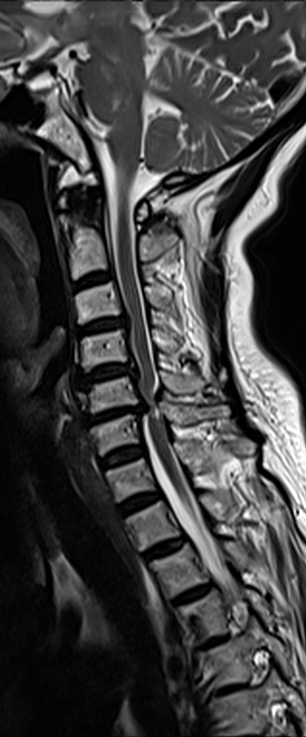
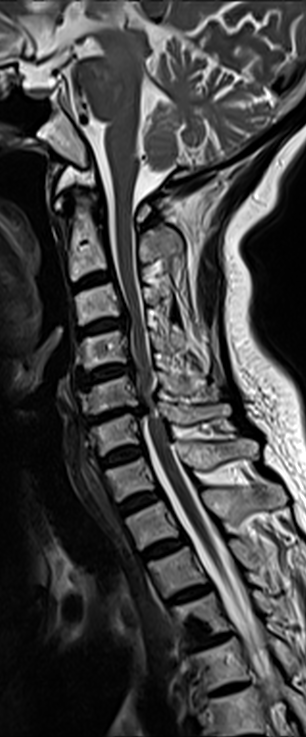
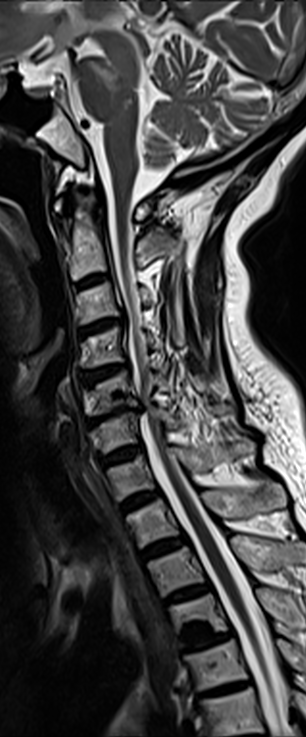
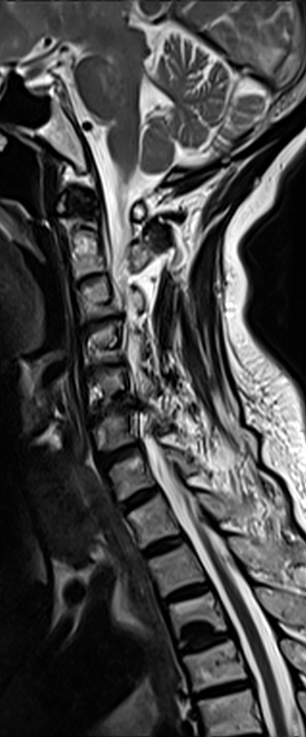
Images 1 to 4: sagittal T2 MRI.
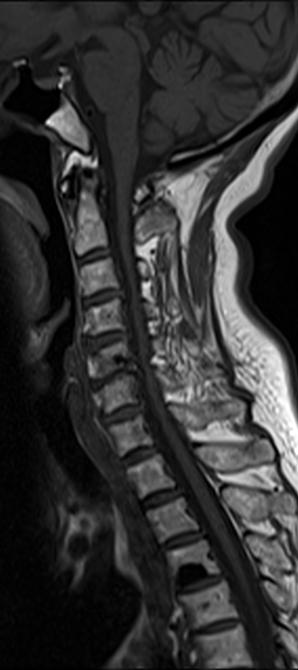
Image 5: sagittal T1 MRI.
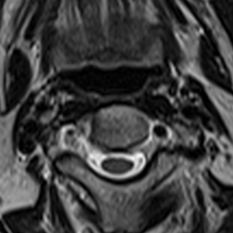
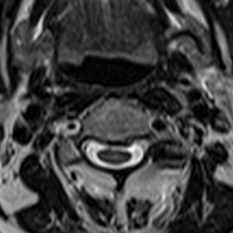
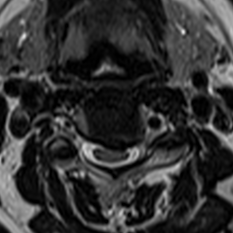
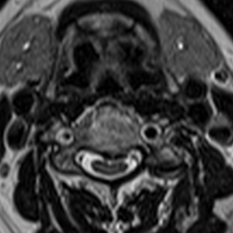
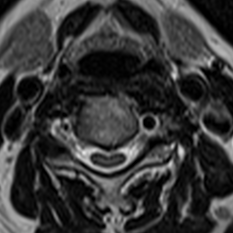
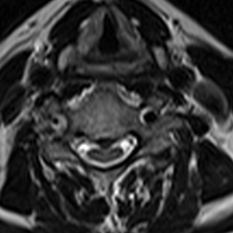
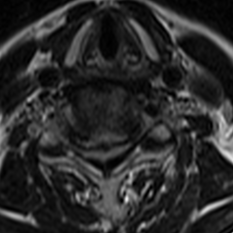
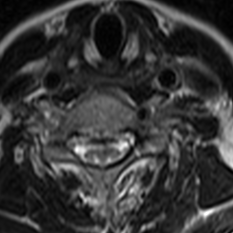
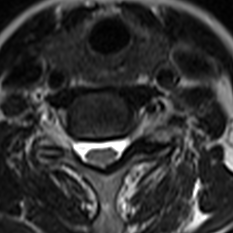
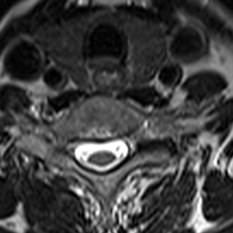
Images 6 to 15: T2-weighted MRI in the axial plane.
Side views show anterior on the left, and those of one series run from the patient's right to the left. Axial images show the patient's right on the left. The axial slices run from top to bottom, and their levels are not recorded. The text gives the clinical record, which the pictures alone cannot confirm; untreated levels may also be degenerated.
Diagnosis: symptomatic cervical spondylosis. The level chosen for surgery is C5-6. Surgery was ACDF at C5-6.